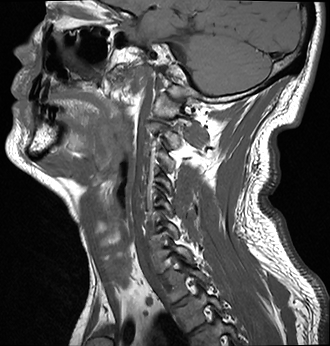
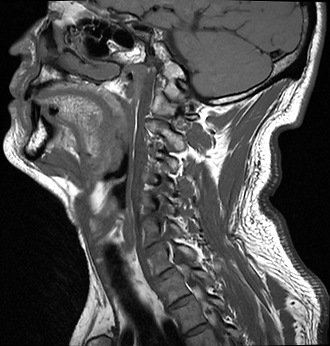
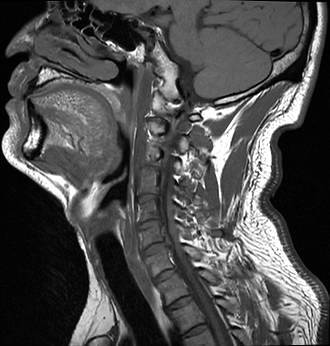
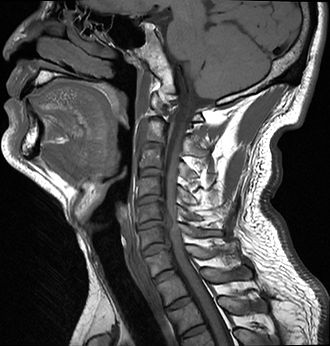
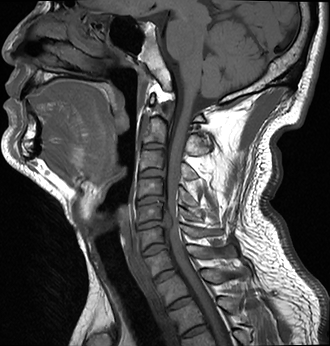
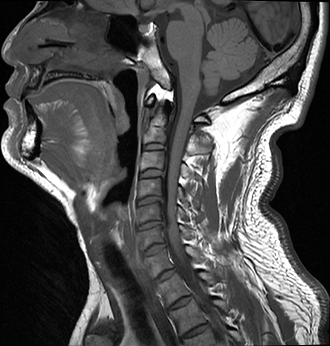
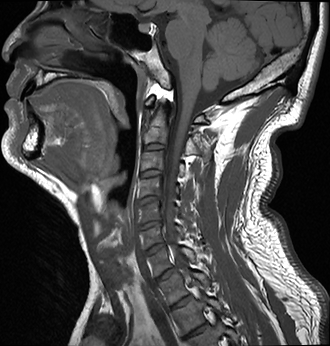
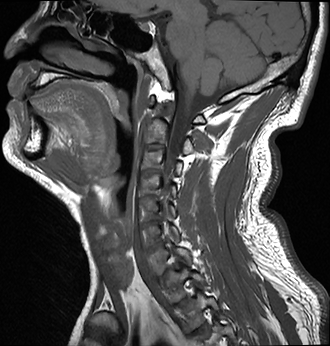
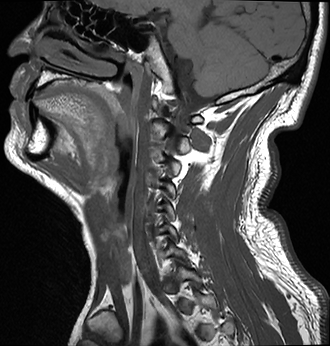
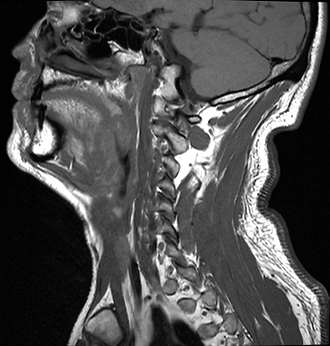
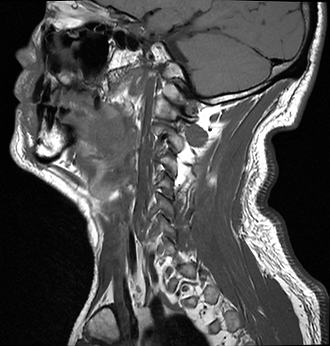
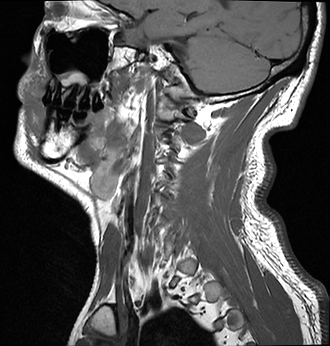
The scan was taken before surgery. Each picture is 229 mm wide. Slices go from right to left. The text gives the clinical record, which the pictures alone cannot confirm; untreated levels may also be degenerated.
{"study": "sagittal T1 MRI", "clinical_diagnosis": "cervical spondylosis", "levels": ["C5-6", "C6-7"], "operation": "anterior discectomy and fusion"}